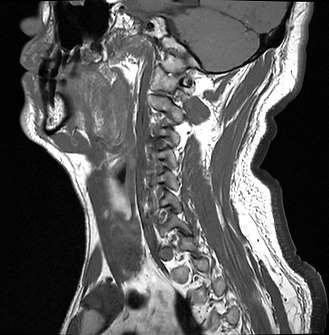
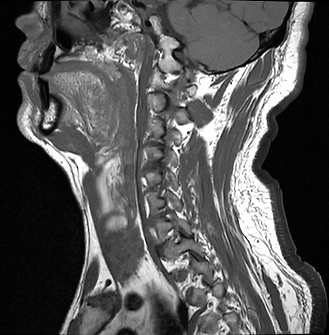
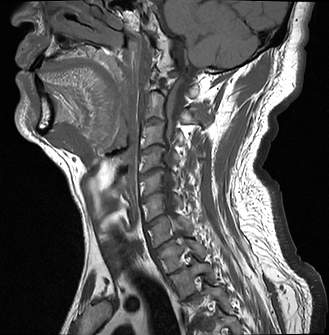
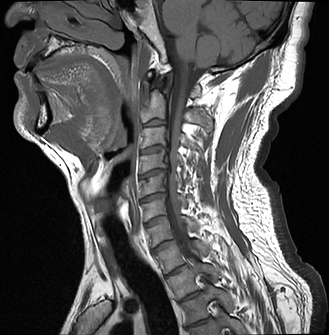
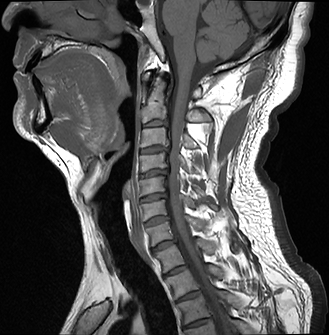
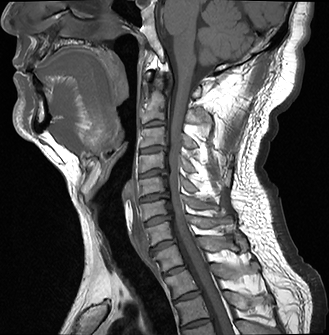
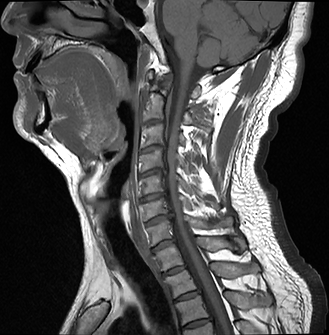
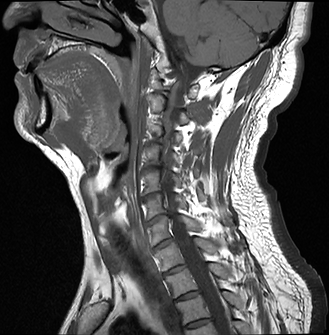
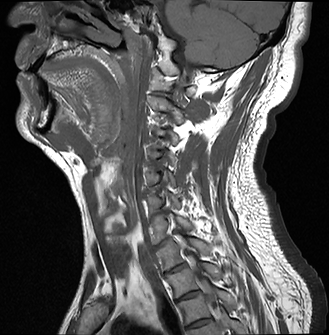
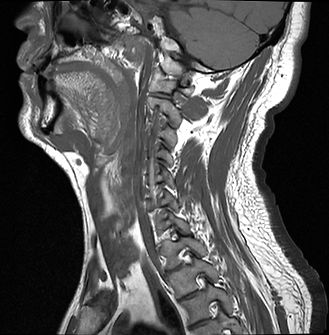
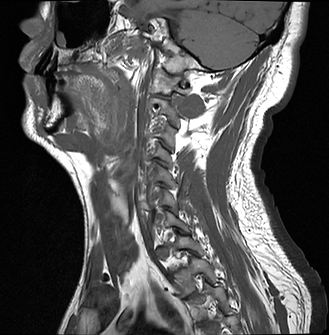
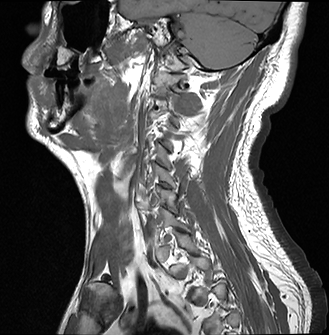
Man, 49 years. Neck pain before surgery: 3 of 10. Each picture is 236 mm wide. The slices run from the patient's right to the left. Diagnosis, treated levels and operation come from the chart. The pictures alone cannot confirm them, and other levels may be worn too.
This is a sagittal T1 MRI of the neck. Diagnosis: cervical spondylotic myeloradiculopathy. The levels chosen for surgery are C4/C5, C5/C6 and C6/C7. Surgery was anterior cervical corpectomy and fusion at C4/C5, C5/C6 and C6/C7.